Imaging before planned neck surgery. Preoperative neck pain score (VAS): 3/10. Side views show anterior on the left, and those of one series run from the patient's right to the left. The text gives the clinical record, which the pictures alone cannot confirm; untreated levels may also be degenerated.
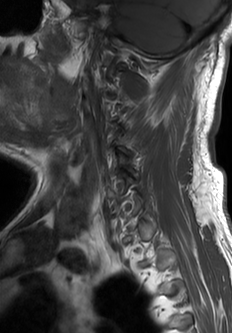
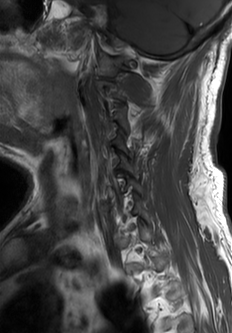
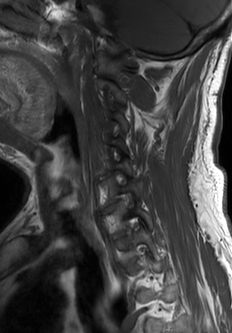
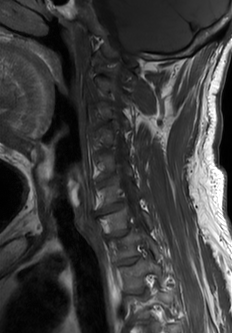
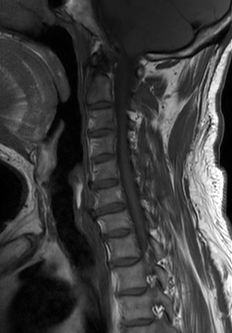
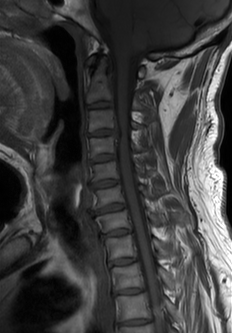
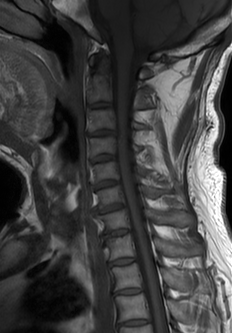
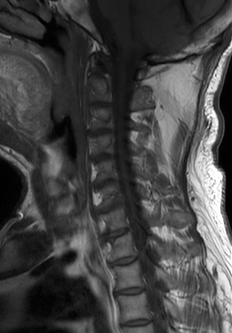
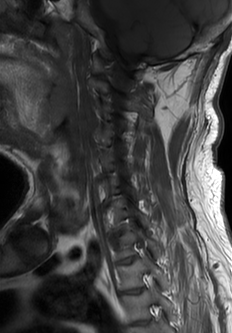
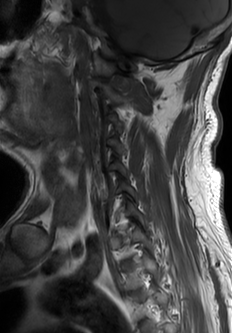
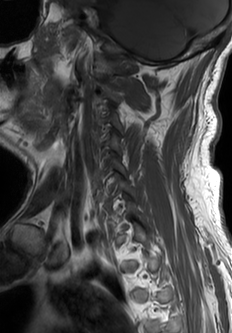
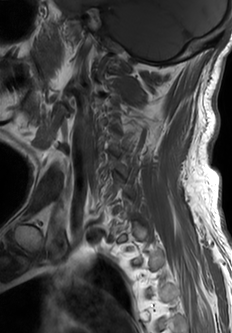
Images 1 to 12: sagittal T1-weighted MRI.
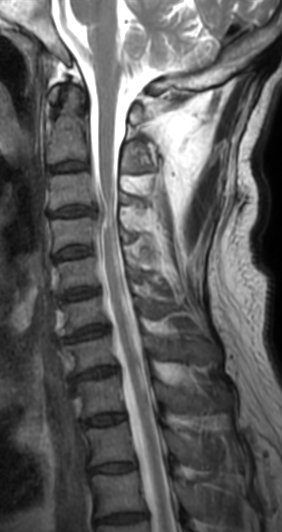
Image 13: sagittal T2-weighted MRI.
Diagnosis: spondylosis of the cervical spine. One disc level was treated: C3-C4.